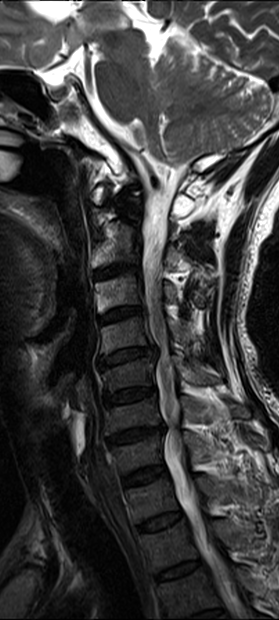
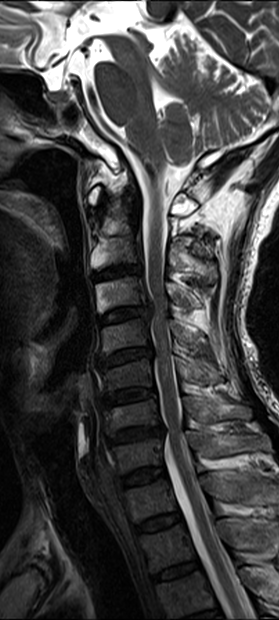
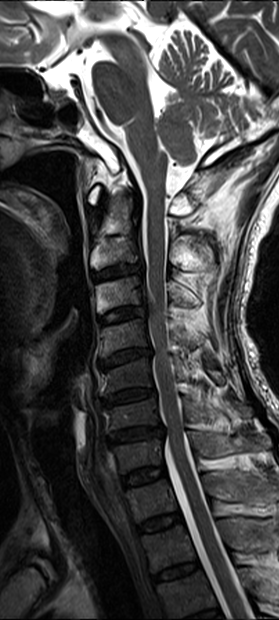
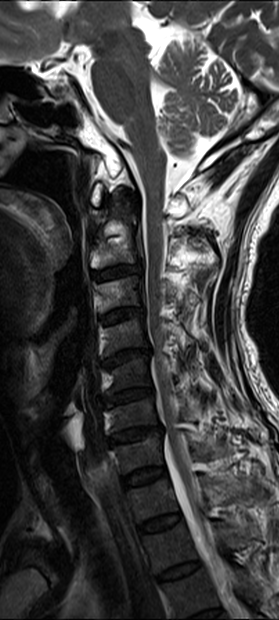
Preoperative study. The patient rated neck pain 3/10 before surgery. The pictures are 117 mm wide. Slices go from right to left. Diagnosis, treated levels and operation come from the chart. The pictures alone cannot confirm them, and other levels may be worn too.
T2-weighted MRI in the sagittal plane of the cervical spine. Diagnosis: cervical spondylosis. Surgery treated C3/C4 and C4/C5. The patient went on to anterior discectomy and fusion at C3/C4 and C4/C5.